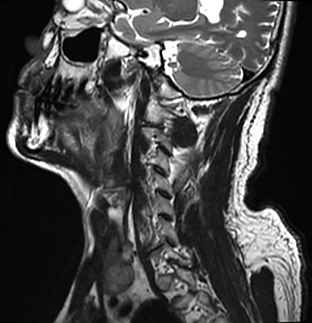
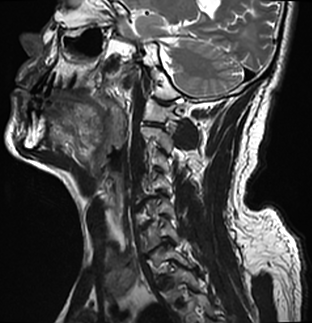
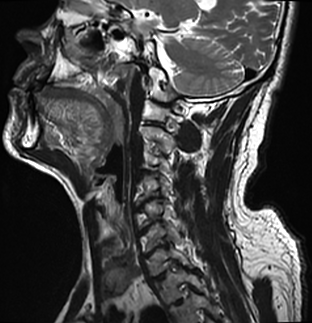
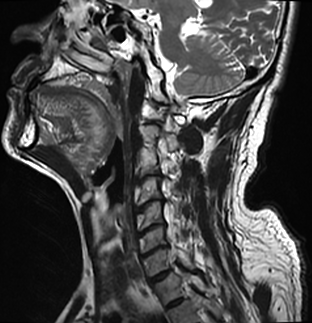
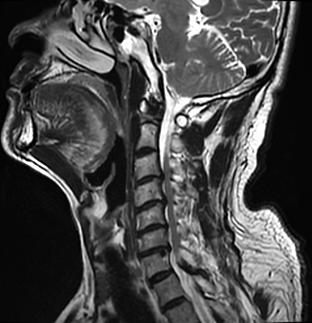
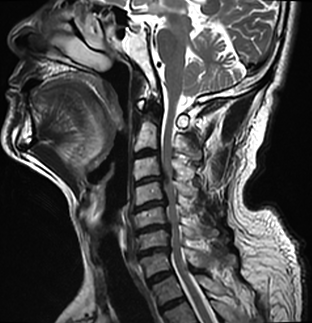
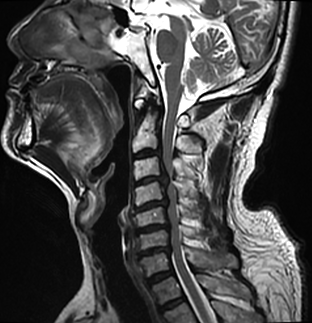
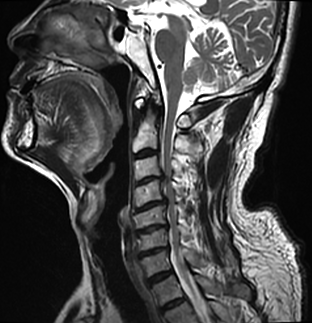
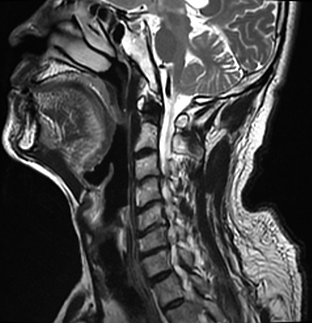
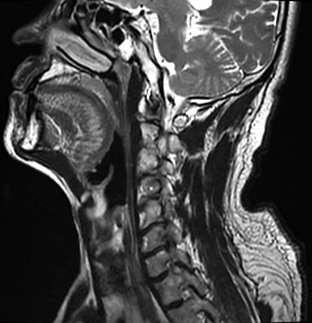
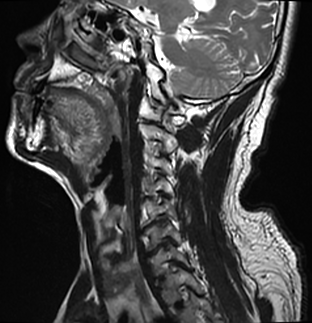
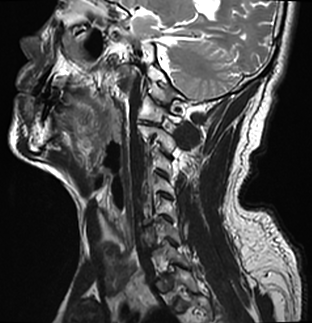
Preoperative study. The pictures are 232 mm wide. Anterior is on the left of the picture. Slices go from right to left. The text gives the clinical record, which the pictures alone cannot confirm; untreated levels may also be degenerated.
Cervical spine, sagittal T2 MRI. The clinical diagnosis was mixed cervical spondylotic myelopathy and radiculopathy. Three disc levels were treated: C4/C5, C5/C6 and C6/C7. Surgery was anterior cervical corpectomy and fusion at C4/C5, C5/C6 and C6/C7.